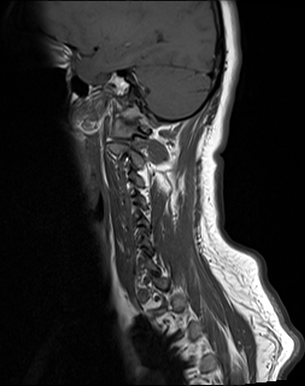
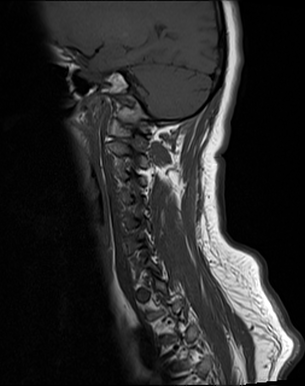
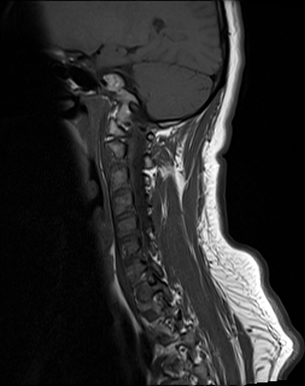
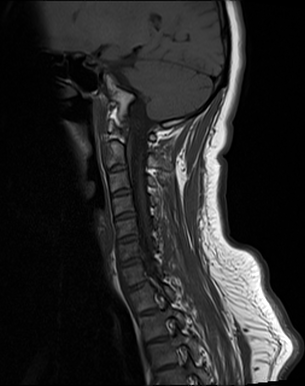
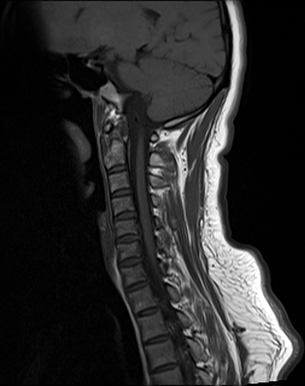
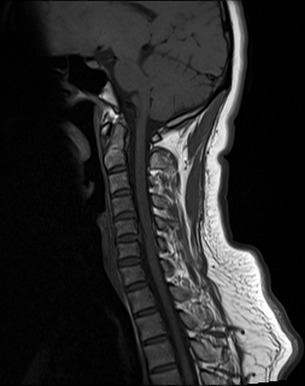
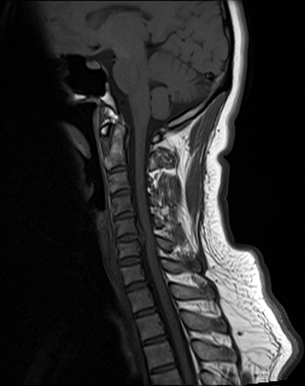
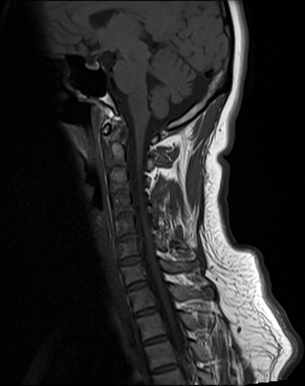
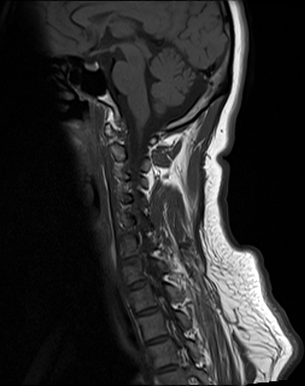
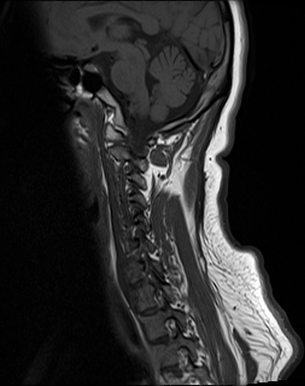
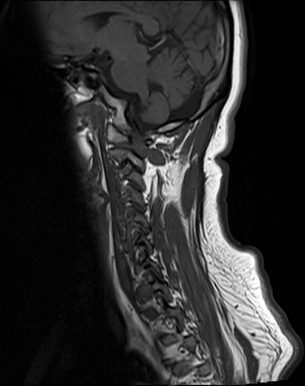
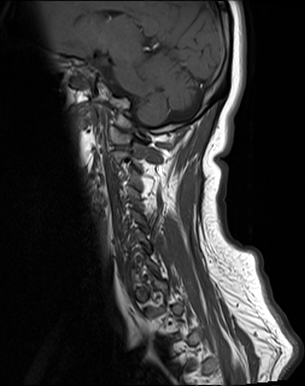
Images 1 to 12: T1-weighted MRI in the sagittal plane.
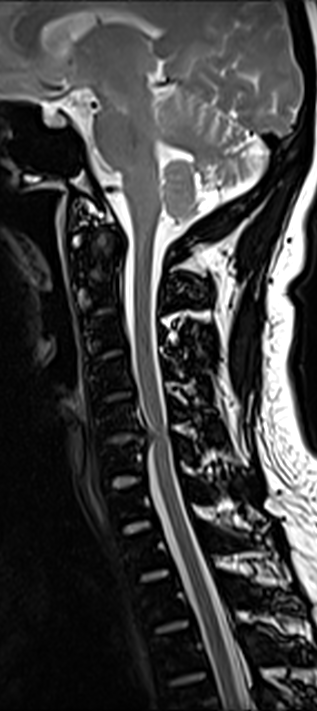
Image 13: T2-weighted MRI in the sagittal plane.
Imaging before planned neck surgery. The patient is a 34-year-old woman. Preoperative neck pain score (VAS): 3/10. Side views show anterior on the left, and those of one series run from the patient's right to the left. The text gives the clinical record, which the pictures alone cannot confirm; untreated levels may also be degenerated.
The patient has symptomatic cervical spondylosis. The treated level is C5-6. Treatment: anterior discectomy and fusion, C5-6.